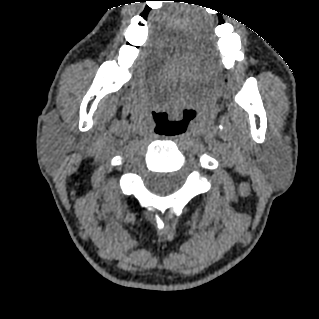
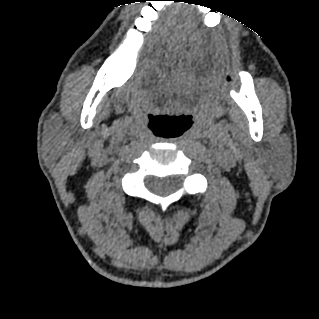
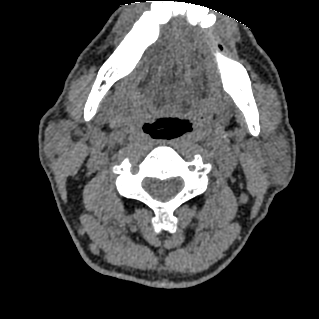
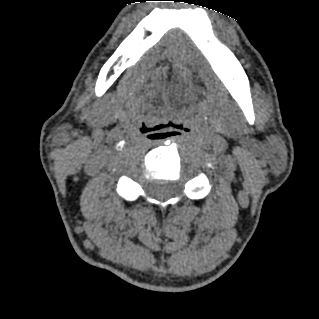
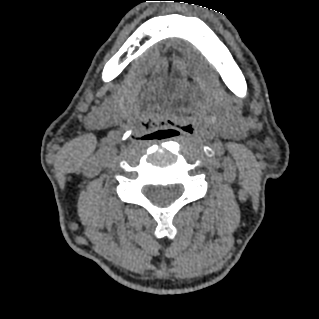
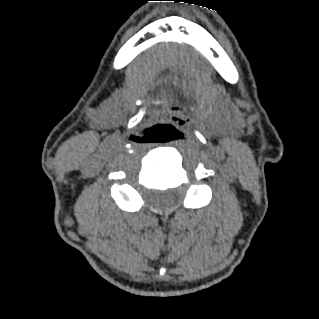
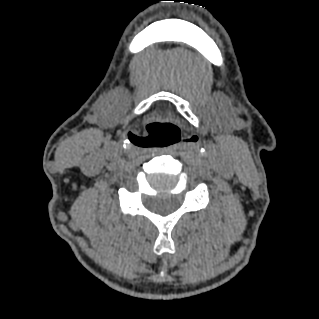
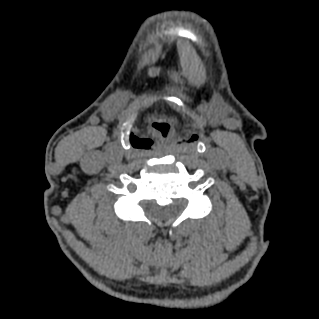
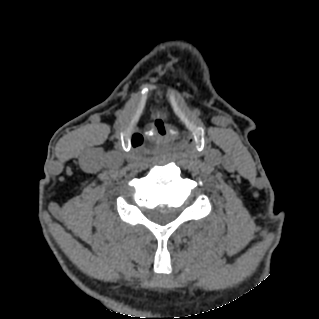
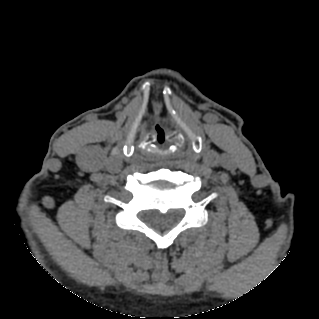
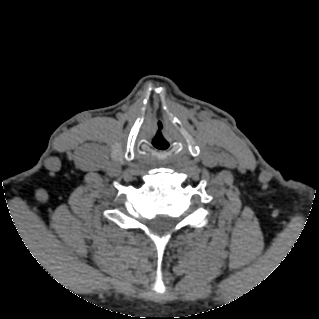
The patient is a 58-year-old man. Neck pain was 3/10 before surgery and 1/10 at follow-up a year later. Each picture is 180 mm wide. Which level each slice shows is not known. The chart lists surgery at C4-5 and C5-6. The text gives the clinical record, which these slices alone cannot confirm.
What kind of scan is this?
Axial CT in a soft-tissue window of the cervical spine.
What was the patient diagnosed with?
Spondylosis of the cervical spine.
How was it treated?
The patient went on to anterior cervical corpectomy and fusion (ACCF).